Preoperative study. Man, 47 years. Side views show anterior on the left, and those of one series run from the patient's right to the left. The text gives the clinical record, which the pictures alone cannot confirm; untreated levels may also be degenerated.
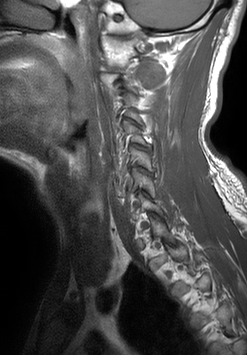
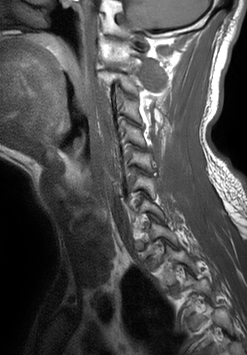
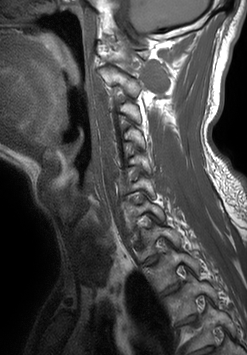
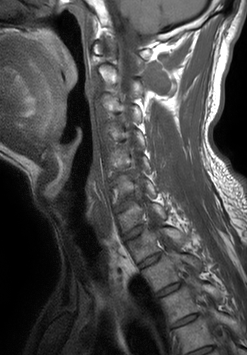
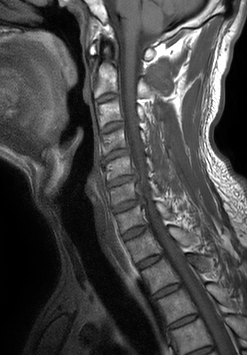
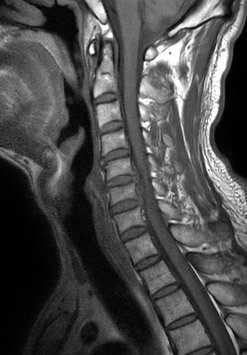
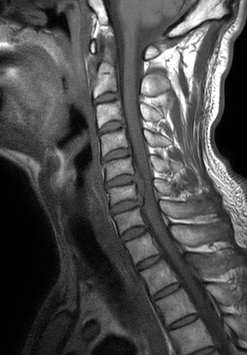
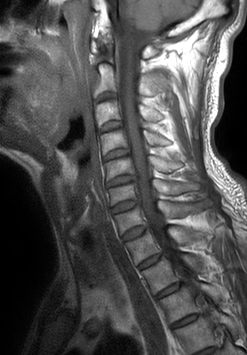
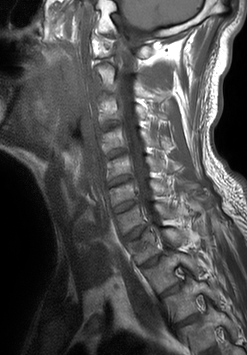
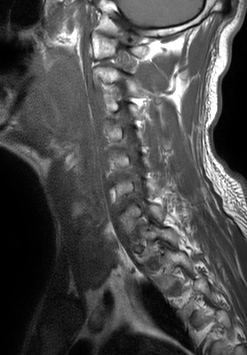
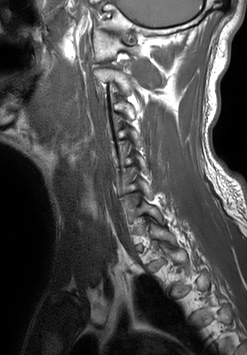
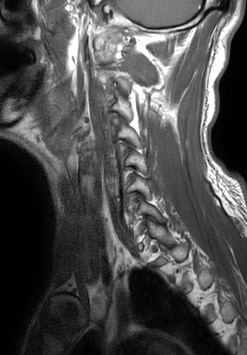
Images 1 to 12: sagittal T1 MRI.
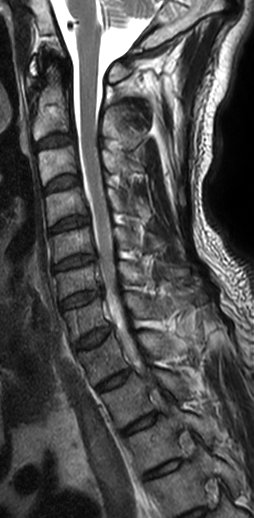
Image 13: T2-weighted MRI in the sagittal plane.
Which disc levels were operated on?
C5-6 and C6-7.
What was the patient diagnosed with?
Symptomatic cervical spondylosis.
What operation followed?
The patient went on to anterior cervical corpectomy and fusion of C6, which treats C5-6 and C6-7.